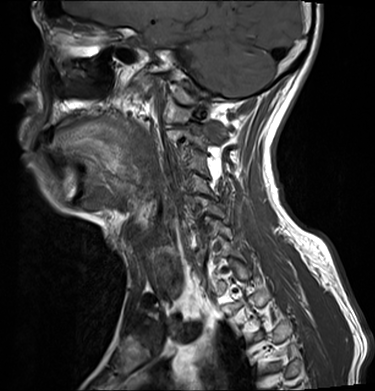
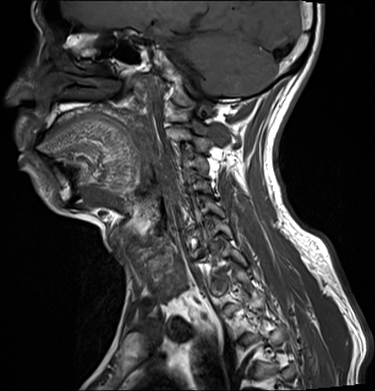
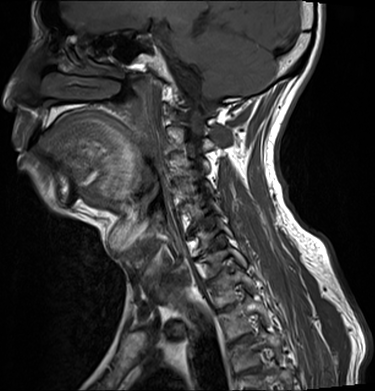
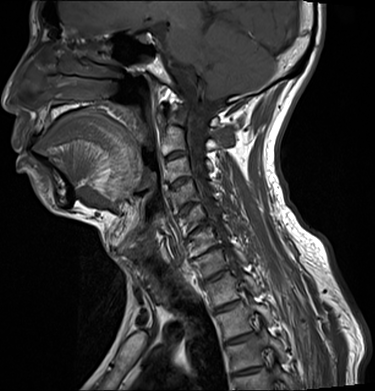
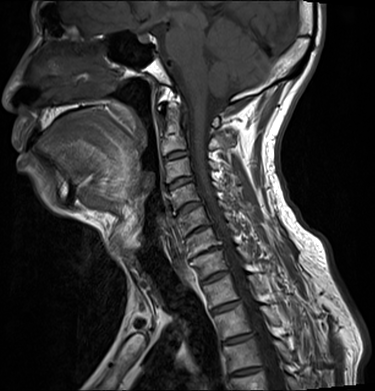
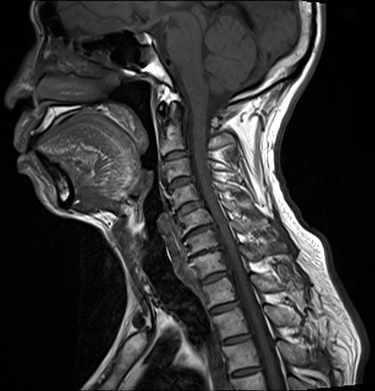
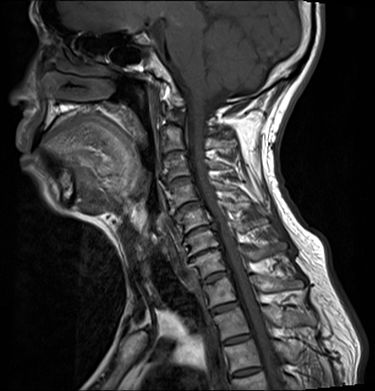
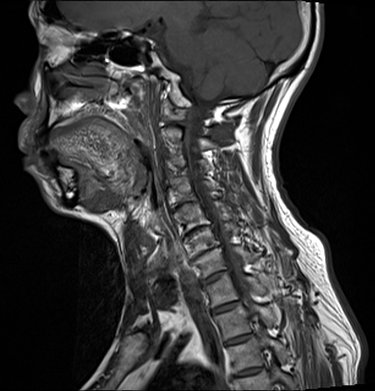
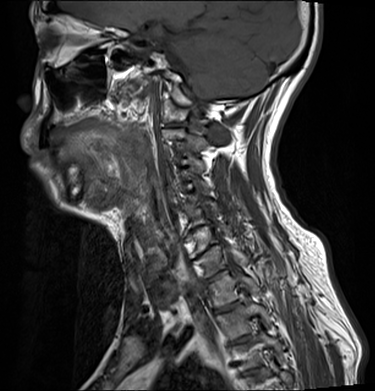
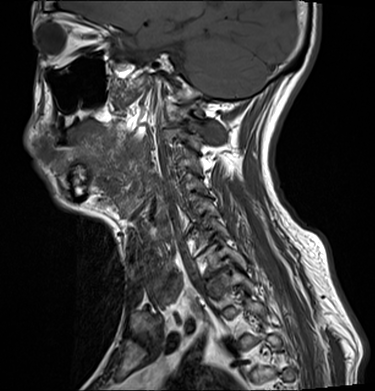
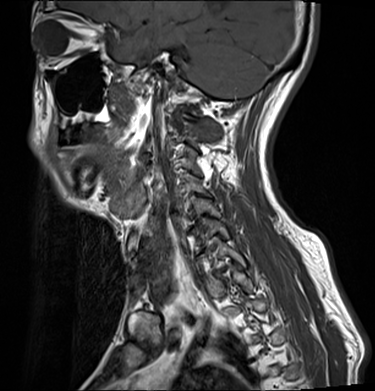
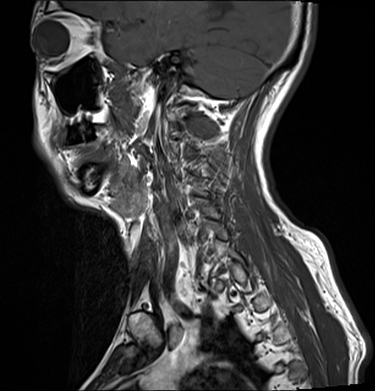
Images 1 to 12: sagittal T1-weighted MRI.
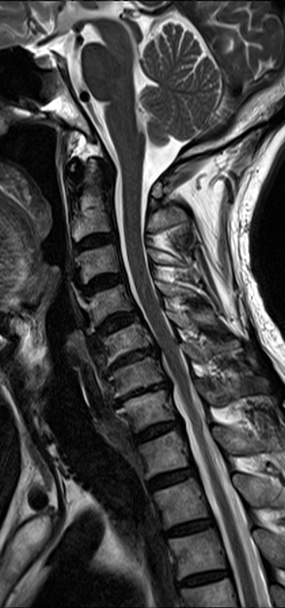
Image 13: T2-weighted MRI in the sagittal plane.
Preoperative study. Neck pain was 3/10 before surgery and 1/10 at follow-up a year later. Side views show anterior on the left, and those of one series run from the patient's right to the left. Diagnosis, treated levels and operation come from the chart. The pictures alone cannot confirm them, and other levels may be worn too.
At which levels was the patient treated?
C4/C5 and C5/C6.
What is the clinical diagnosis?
Symptomatic cervical spondylosis.
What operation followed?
Treatment: ACCF of C5 (C4/C5 and C5/C6).